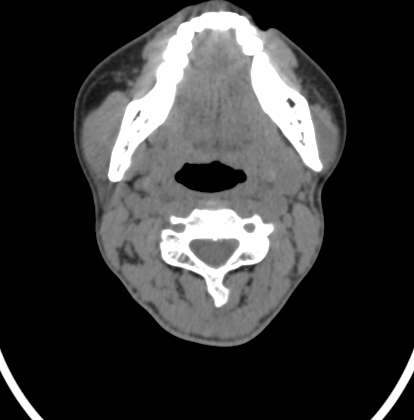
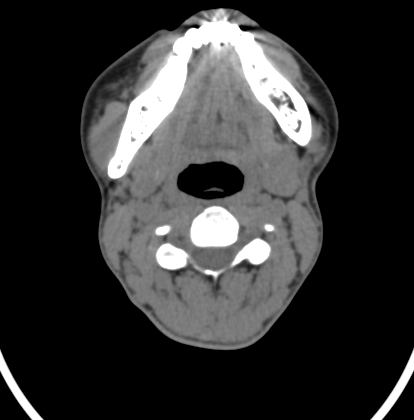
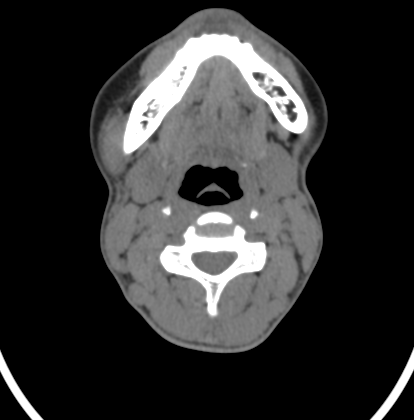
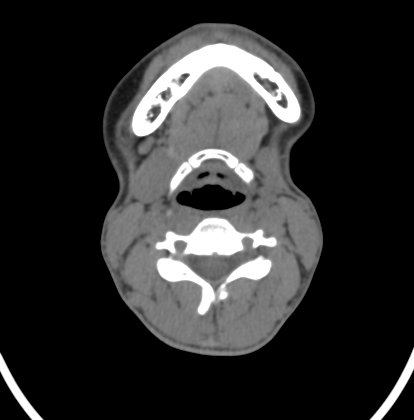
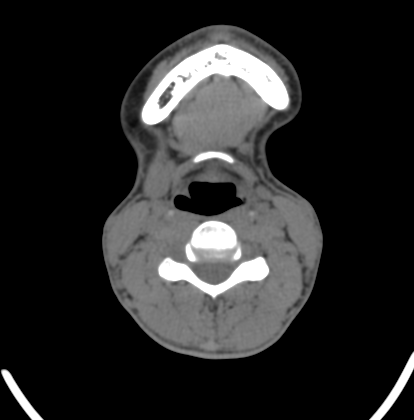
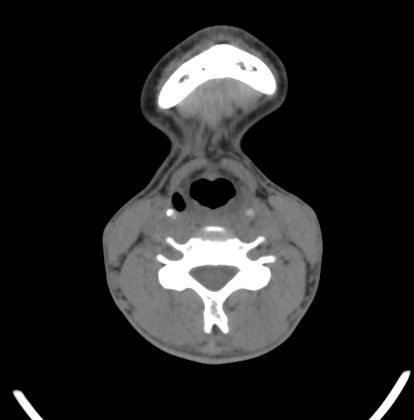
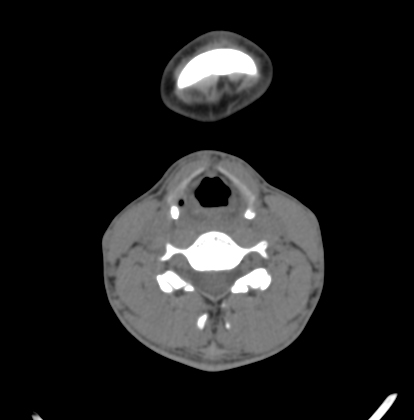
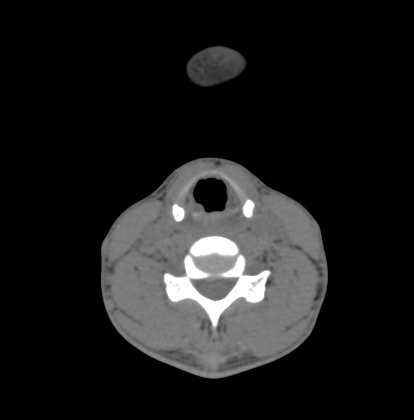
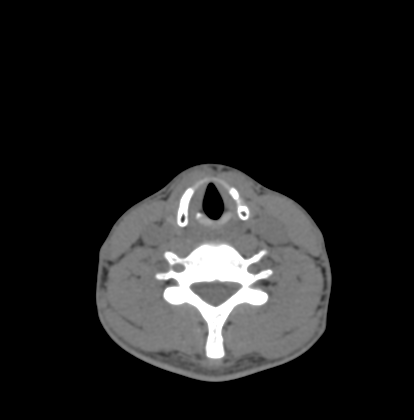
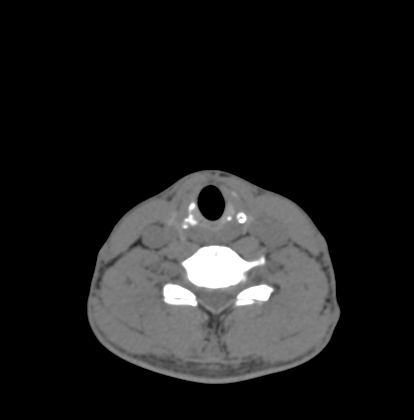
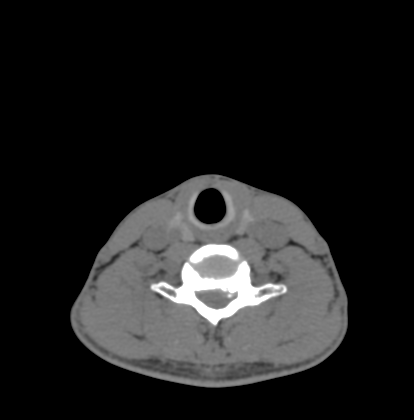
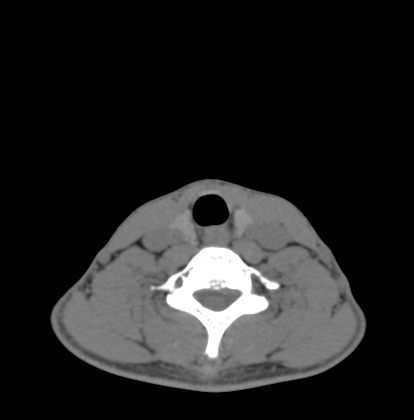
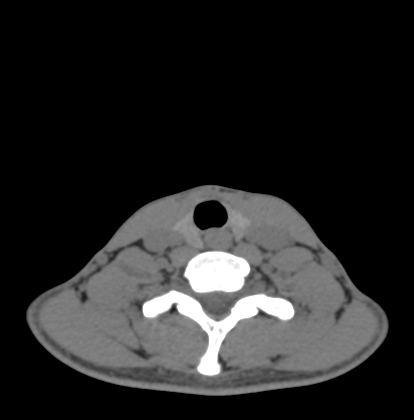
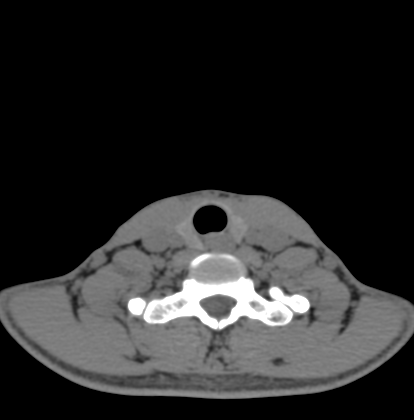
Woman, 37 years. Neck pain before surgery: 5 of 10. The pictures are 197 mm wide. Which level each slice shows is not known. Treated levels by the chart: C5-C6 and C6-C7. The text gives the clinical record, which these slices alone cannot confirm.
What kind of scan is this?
Cervical spine, axial CT.
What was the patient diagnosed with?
Spondylosis of the cervical spine.
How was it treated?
Surgery was ACDF.